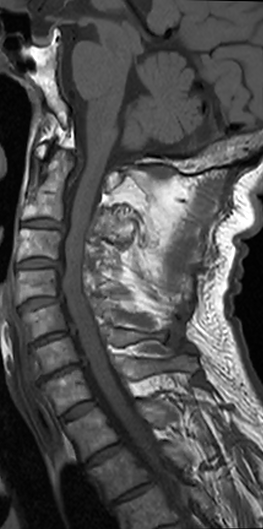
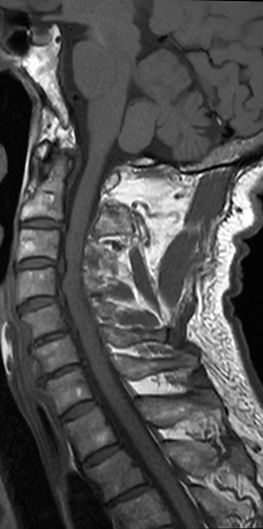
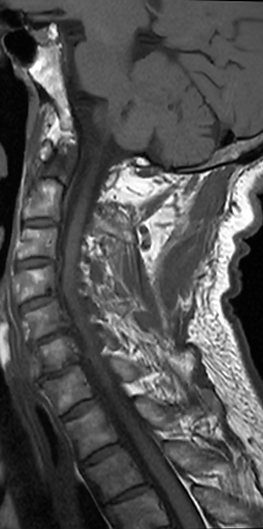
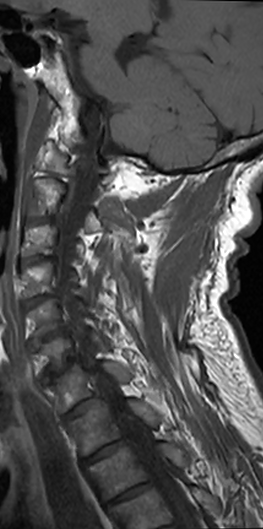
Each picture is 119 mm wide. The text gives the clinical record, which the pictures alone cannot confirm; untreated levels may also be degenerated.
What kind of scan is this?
Cervical spine, sagittal T1-weighted MRI.
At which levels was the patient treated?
C3-4, C4-5 and C5-6.
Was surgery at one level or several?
Three levels.
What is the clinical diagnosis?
Cervical spondylosis.
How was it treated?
The patient went on to anterior discectomy and fusion at C3-4, C4-5 and C5-6.